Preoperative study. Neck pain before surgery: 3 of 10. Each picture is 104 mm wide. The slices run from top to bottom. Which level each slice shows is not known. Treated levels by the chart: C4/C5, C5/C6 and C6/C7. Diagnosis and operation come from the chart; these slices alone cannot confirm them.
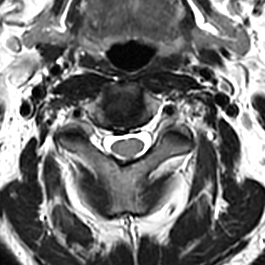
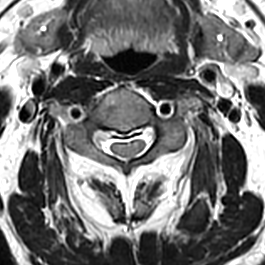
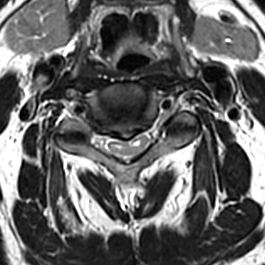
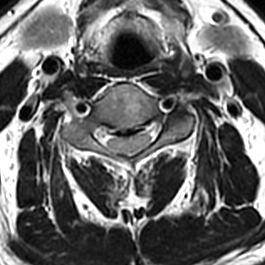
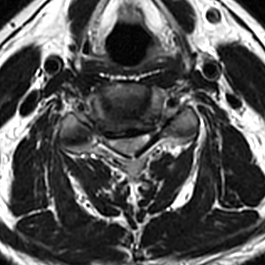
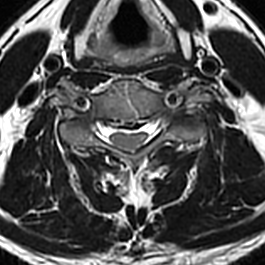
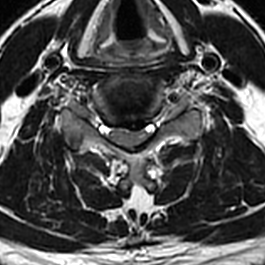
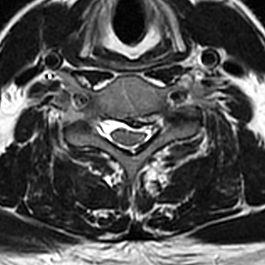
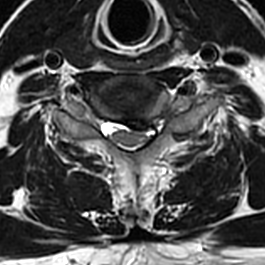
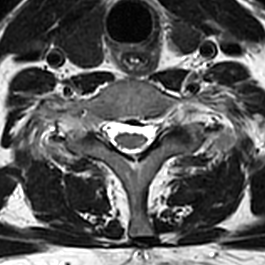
Axial T2-weighted MRI of the cervical spine. Diagnosis: cervical spondylotic myeloradiculopathy. Treatment: anterior cervical corpectomy and fusion.